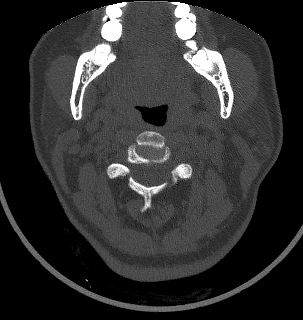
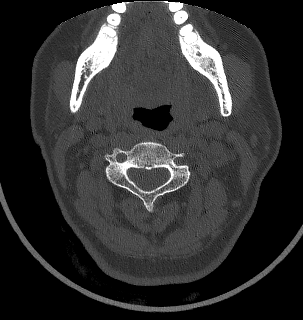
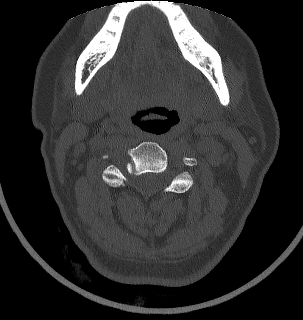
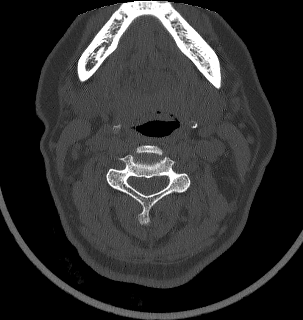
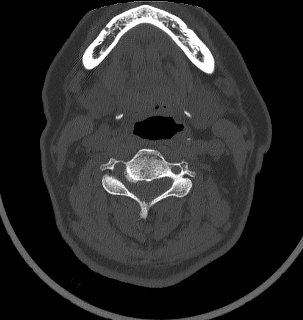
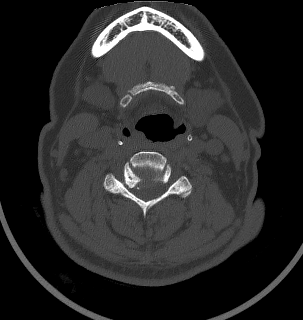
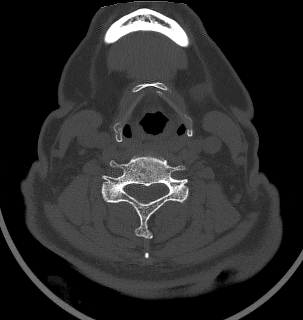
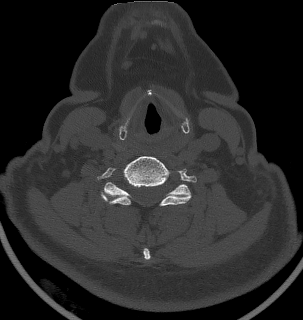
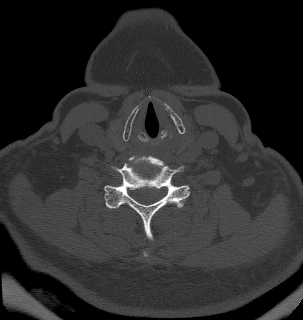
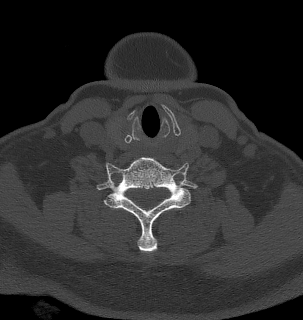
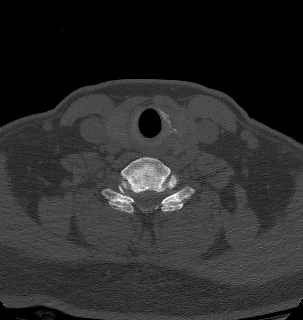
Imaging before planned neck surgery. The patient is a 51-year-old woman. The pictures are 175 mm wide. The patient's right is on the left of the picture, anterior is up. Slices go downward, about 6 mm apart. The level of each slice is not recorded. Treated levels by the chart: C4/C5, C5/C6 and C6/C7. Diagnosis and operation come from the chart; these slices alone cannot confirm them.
This is a transverse CT of the neck. Diagnosis: spondylosis of the cervical spine. The patient went on to anterior cervical discectomy and fusion (ACDF).